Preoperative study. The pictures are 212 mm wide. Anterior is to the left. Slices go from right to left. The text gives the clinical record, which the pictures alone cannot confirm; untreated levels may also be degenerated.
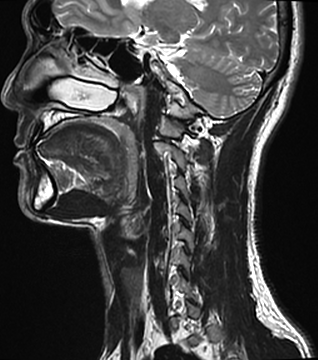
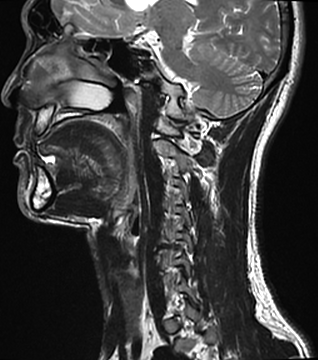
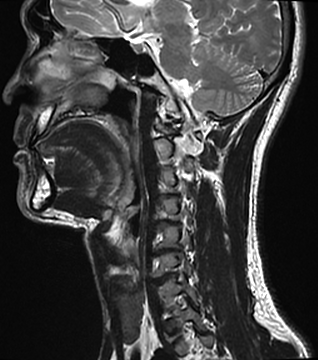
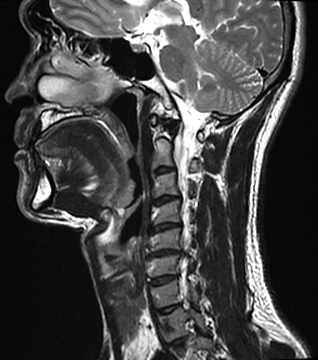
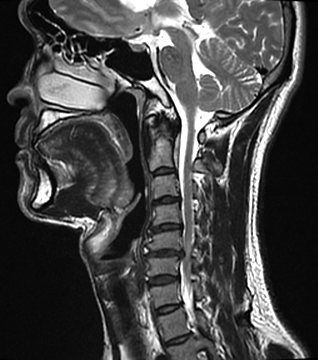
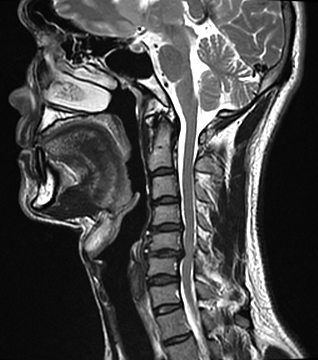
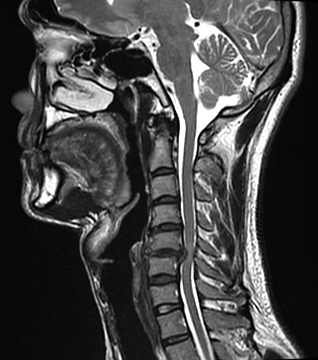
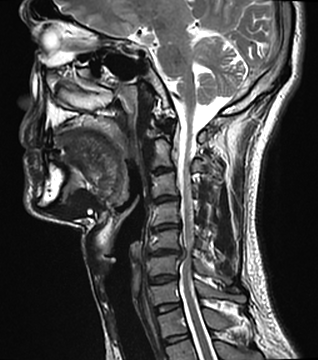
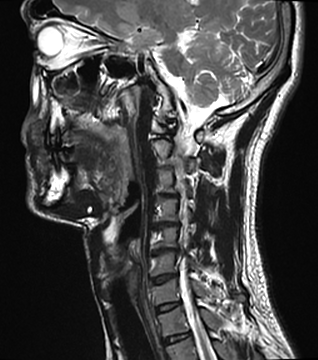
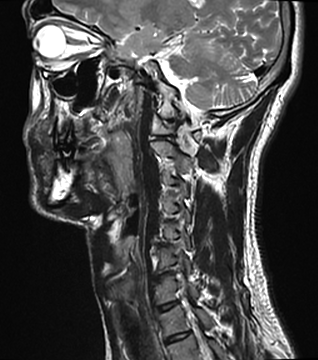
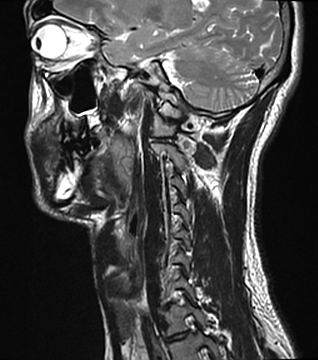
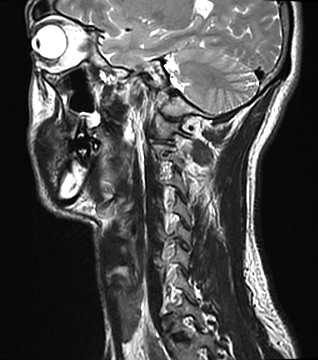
Sagittal T2-weighted MRI of the cervical spine. Diagnosis: symptomatic cervical spondylosis. Surgery treated C5-C6. The patient went on to anterior cervical discectomy and fusion (ACDF) at C5-C6.